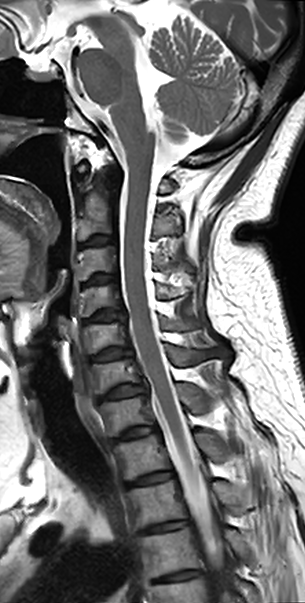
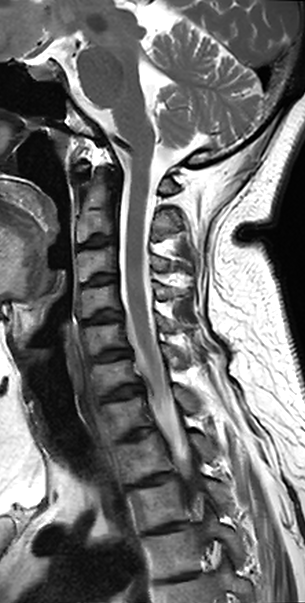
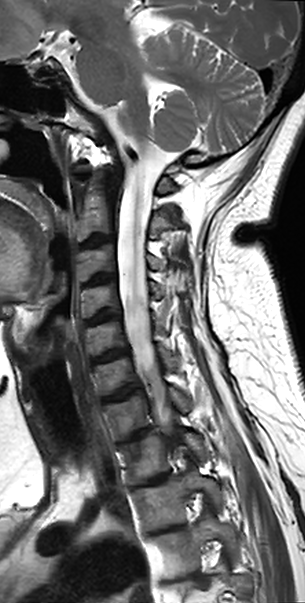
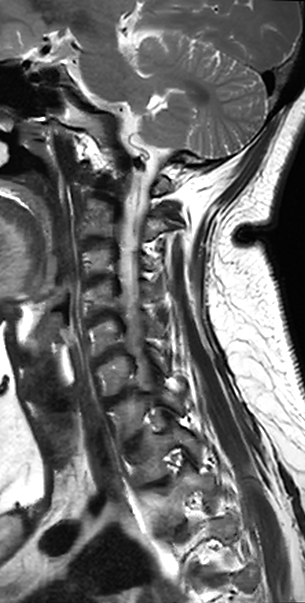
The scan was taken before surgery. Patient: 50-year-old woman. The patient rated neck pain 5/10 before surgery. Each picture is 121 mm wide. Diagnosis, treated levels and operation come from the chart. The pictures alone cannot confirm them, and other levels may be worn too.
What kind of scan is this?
Sagittal T2-weighted MRI of the cervical spine.
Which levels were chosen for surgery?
C5-6 and C6-7.
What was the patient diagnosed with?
Symptomatic cervical spondylosis.
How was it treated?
Surgery was anterior discectomy and fusion at C5-6 and C6-7.